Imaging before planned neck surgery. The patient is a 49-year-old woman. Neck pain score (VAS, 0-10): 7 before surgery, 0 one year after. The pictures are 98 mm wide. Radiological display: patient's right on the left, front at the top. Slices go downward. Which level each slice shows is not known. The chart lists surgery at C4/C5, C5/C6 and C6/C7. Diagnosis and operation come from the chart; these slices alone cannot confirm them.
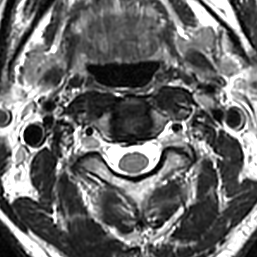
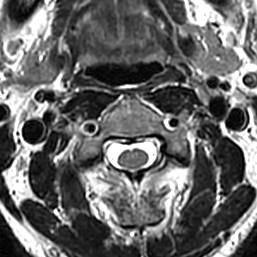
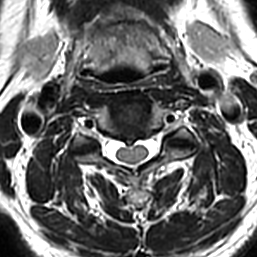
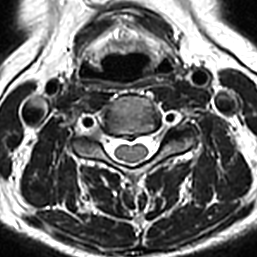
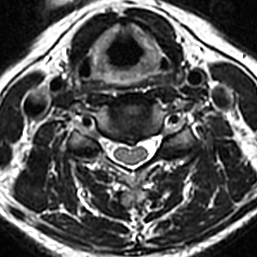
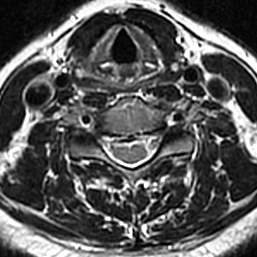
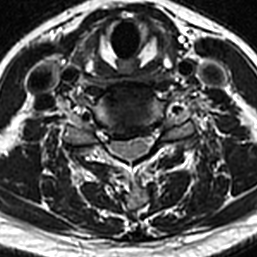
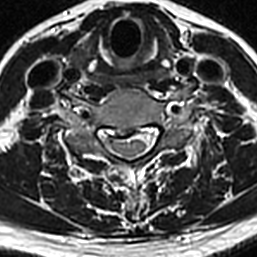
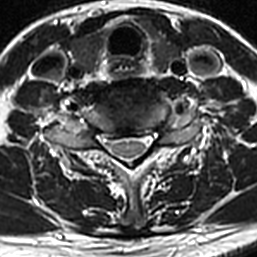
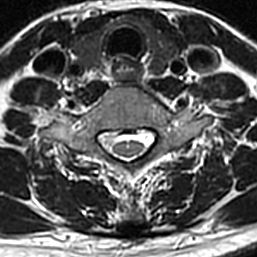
This is an axial T2-weighted MRI of the neck. The clinical diagnosis was cervical spondylosis.